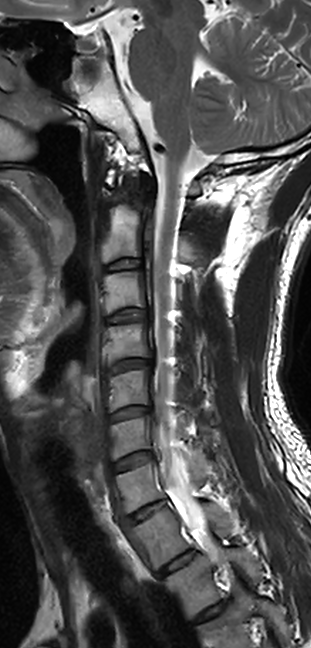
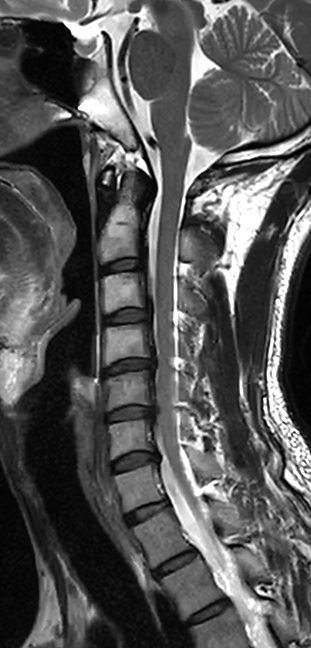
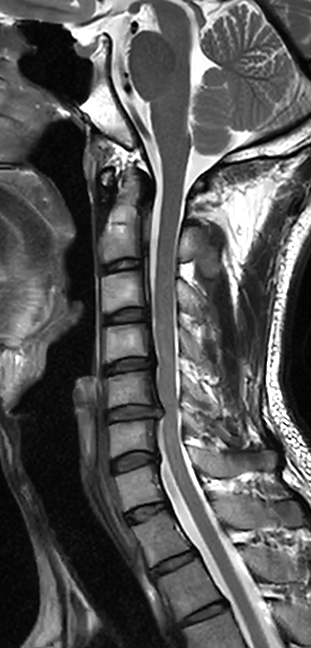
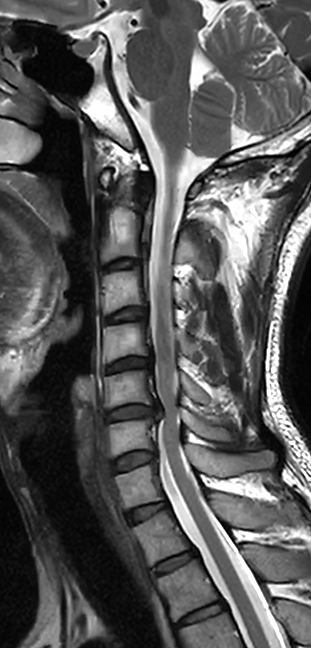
Images 1 to 4: sagittal T2-weighted MRI.
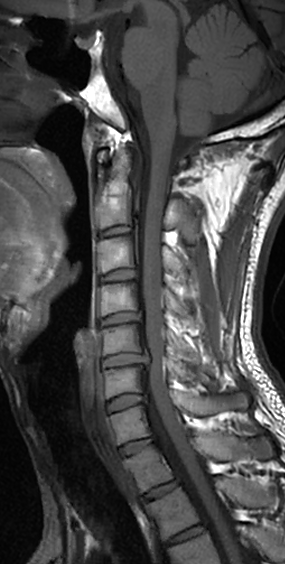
Image 5: sagittal T1-weighted MRI.
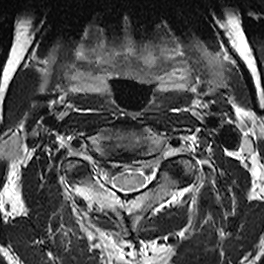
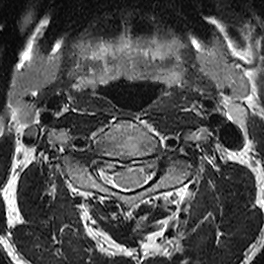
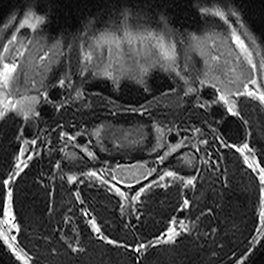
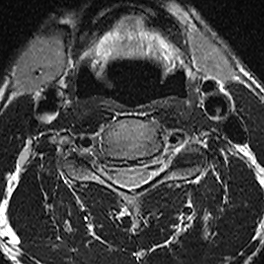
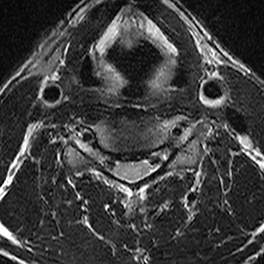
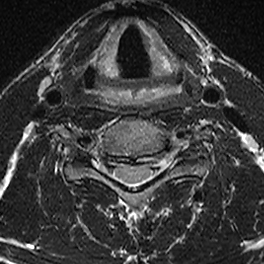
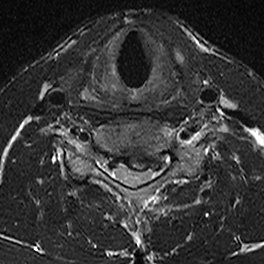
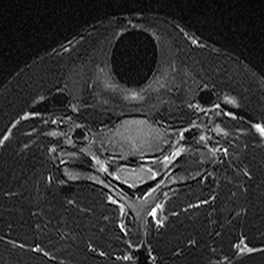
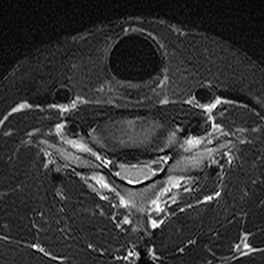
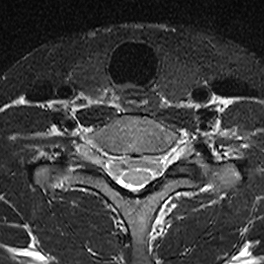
Images 6 to 15: transverse T2 MRI.
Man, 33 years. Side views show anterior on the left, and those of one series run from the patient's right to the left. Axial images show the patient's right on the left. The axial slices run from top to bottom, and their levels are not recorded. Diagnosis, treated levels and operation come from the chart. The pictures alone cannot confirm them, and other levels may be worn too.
Diagnosis: cervical spondylosis. Surgery treated C5-6. The patient went on to anterior cervical discectomy and fusion at C5-6.